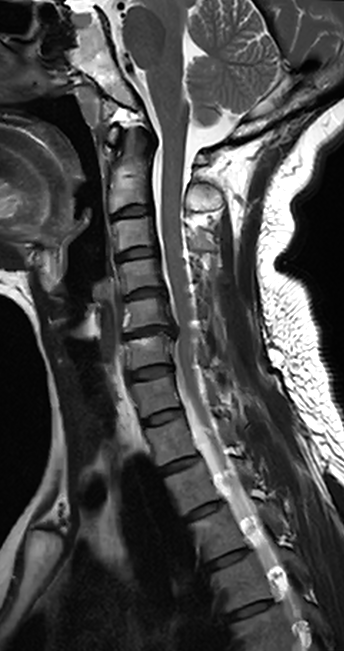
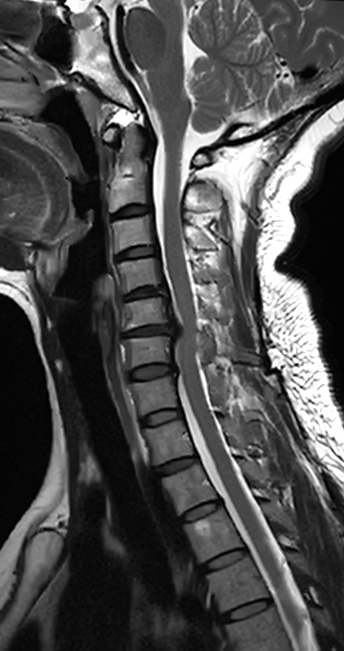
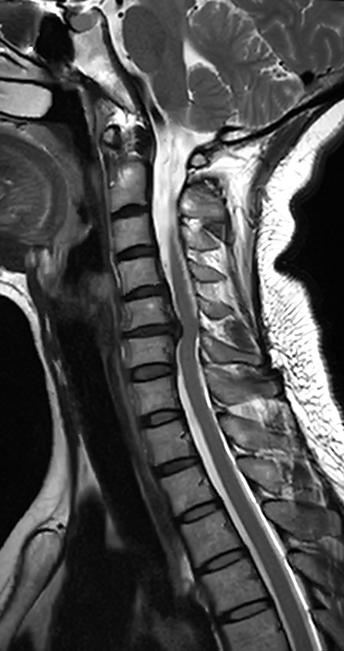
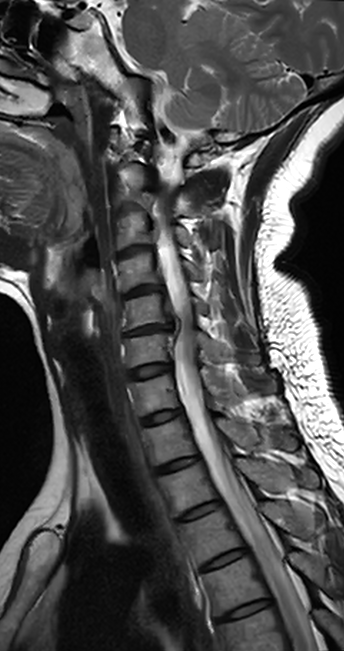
Images 1 to 4: sagittal T2-weighted MRI.
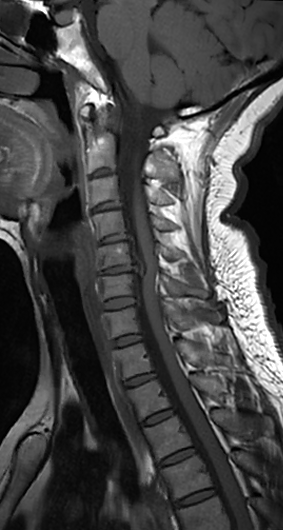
Image 5: sagittal T1 MRI.
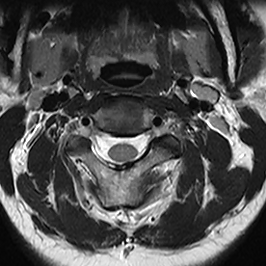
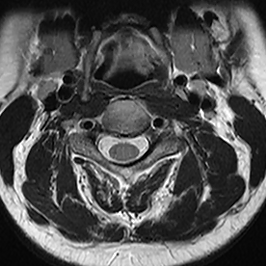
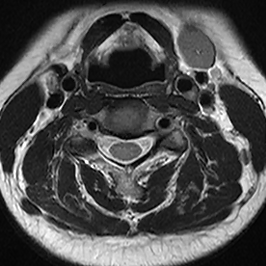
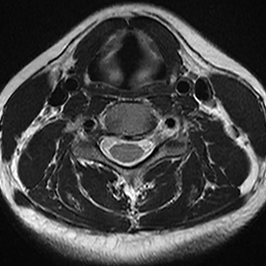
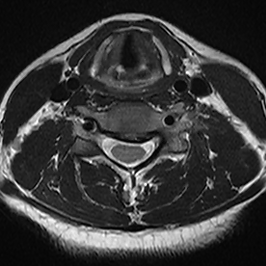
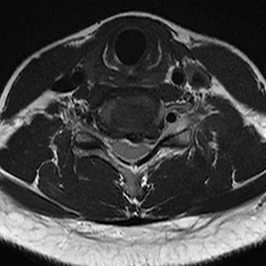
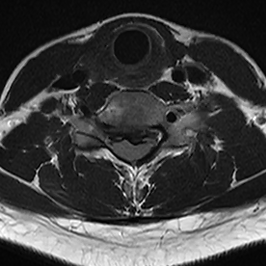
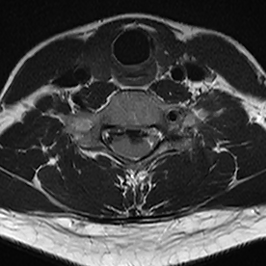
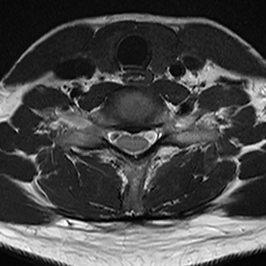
Images 6 to 14: axial T2-weighted MRI.
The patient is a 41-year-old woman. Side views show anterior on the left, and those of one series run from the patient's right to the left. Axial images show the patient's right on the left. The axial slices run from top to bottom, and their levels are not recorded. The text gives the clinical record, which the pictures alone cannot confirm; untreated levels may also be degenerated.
The clinical diagnosis was symptomatic cervical spondylosis. The level chosen for surgery is C5-6. Treatment: ACDF, C5-6.